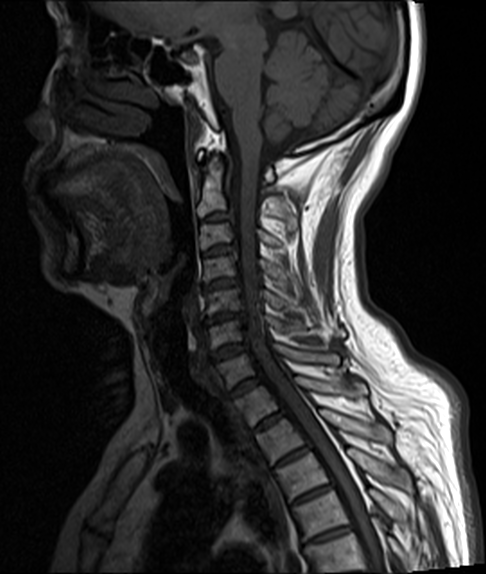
Image 1: sagittal T1-weighted MRI.
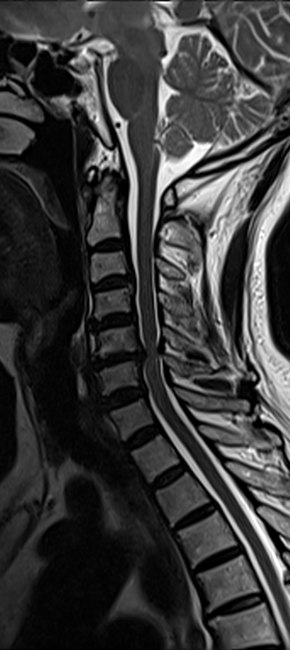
Image 2: sagittal T2 MRI.
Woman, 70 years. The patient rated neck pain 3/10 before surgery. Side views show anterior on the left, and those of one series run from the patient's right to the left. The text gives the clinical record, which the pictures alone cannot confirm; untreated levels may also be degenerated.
- The patient has symptomatic cervical spondylosis.
- The level chosen for surgery is C5-C6.